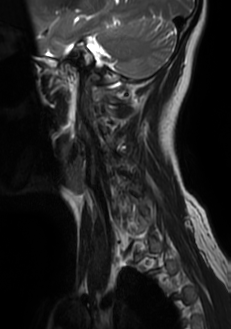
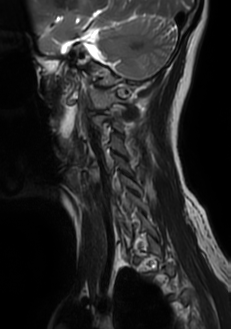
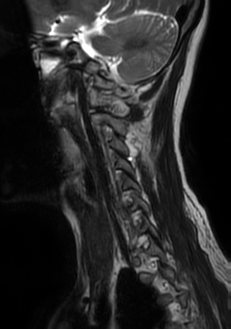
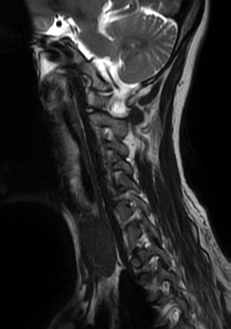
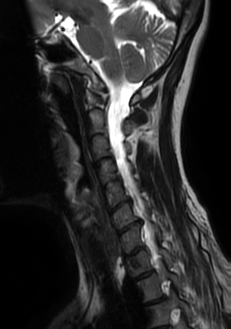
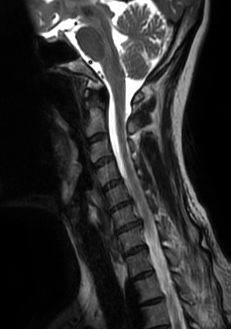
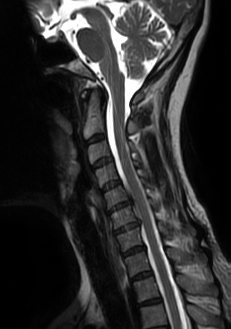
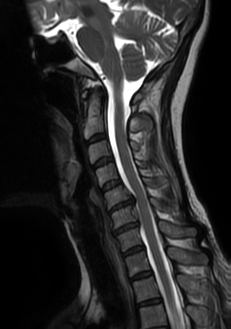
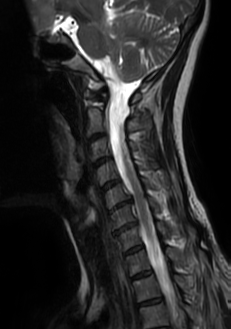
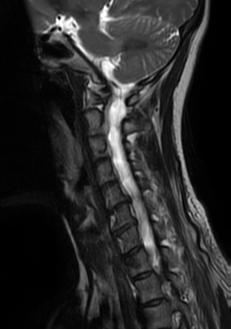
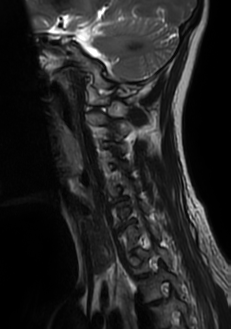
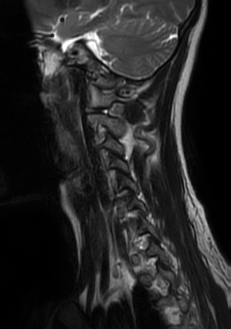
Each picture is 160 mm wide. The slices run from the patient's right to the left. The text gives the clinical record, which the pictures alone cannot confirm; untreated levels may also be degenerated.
Study: This is a sagittal T2-weighted MRI of the neck.
Diagnosis: cervical spondylosis. The levels chosen for surgery are C5/C6 and C6/C7. Treatment: ACDF, C5/C6 and C6/C7.